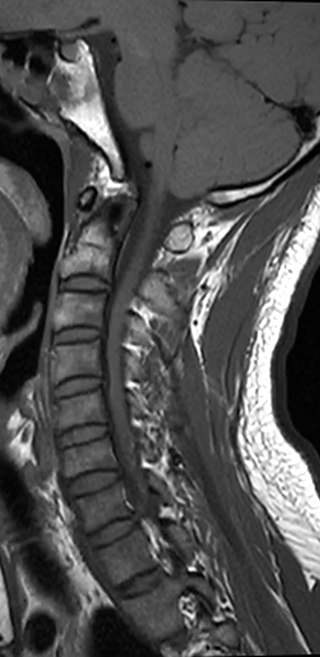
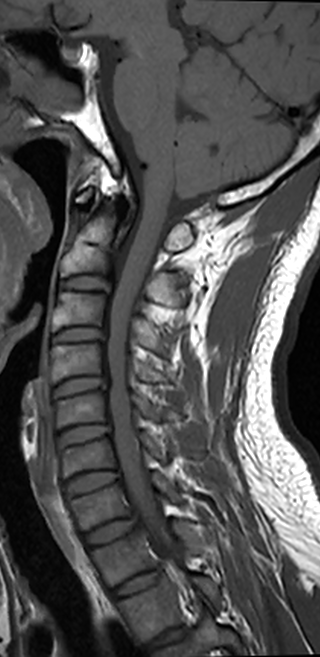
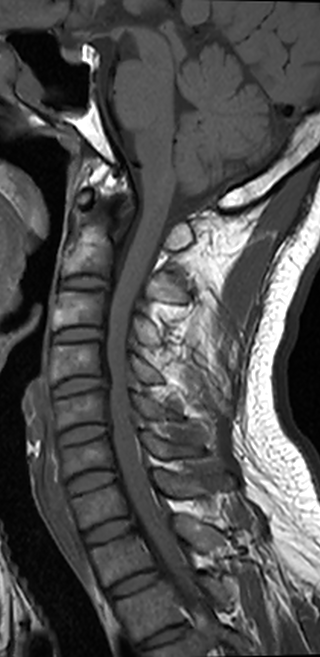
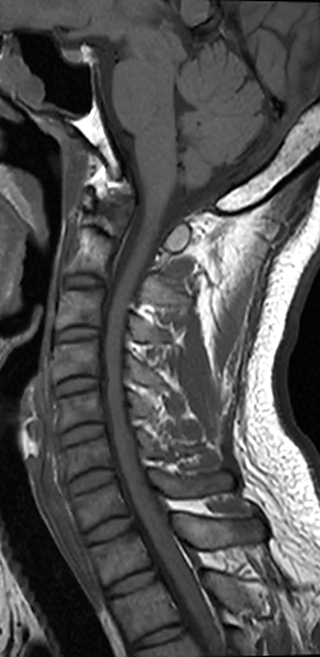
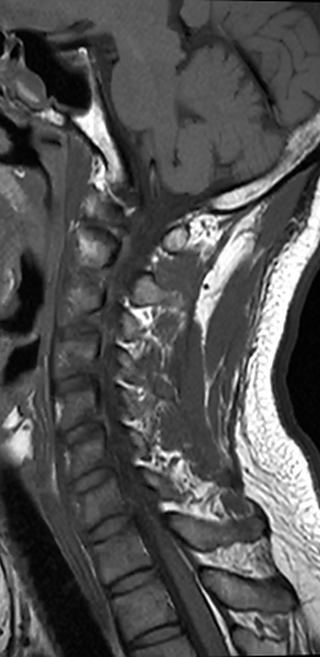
Images 1 to 5: sagittal T1 MRI.
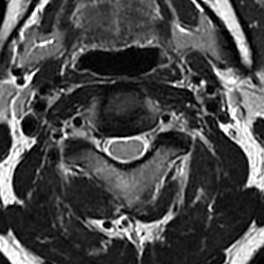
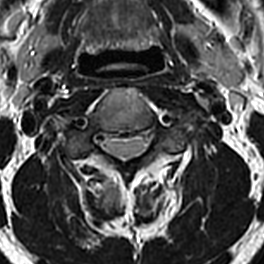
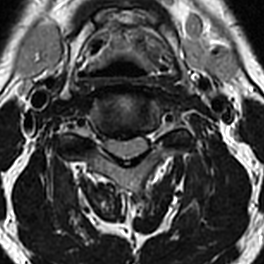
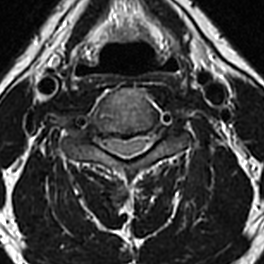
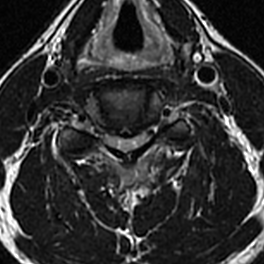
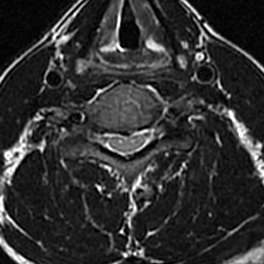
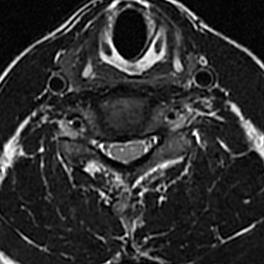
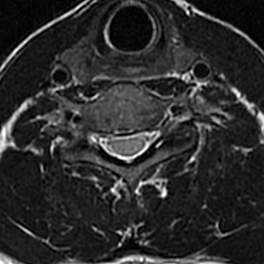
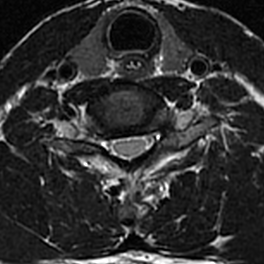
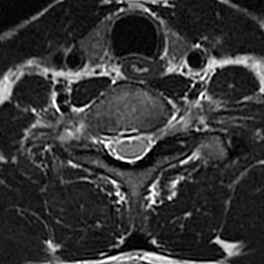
Images 6 to 15: axial T2-weighted MRI.
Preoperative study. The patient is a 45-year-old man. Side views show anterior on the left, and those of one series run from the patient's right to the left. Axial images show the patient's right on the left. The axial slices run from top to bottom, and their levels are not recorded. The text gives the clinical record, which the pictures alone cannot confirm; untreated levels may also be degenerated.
- The patient has spondylosis of the cervical spine.
- The treated levels are C3-C4, C4-C5 and C5-C6.
- Treatment: anterior cervical discectomy and fusion (ACDF), C3-C4, C4-C5 and C5-C6.